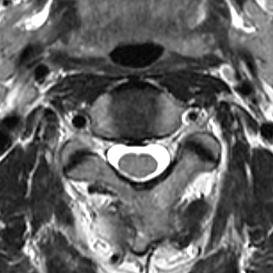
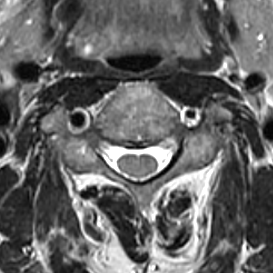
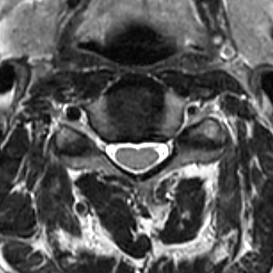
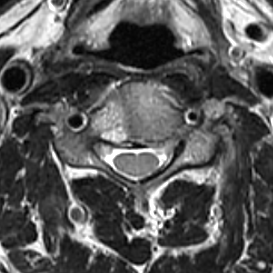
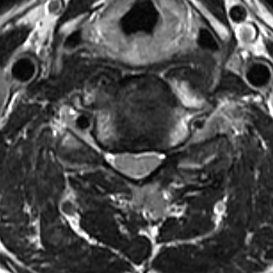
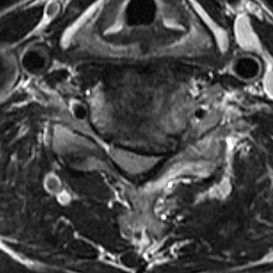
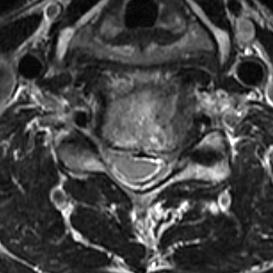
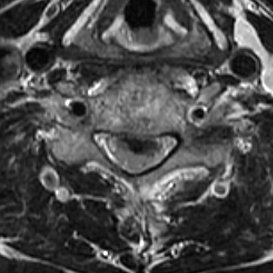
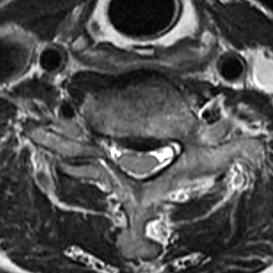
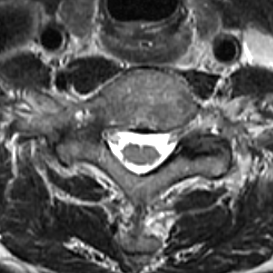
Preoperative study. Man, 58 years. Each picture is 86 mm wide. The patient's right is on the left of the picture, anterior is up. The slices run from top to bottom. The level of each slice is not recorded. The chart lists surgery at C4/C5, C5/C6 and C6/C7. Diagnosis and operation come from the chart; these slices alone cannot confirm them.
Study: T2-weighted MRI in the axial plane of the cervical spine.
The clinical diagnosis was cervical spondylosis. Surgery was combined ACDF and ACCF.